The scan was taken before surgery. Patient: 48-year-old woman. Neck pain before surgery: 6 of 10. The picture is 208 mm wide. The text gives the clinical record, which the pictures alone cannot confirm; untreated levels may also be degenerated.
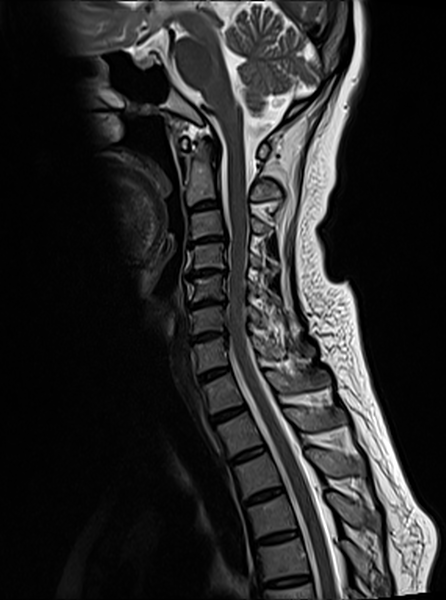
Study: Cervical spine, sagittal T2 MRI.
Clinical diagnosis: symptomatic cervical spondylosis. The levels chosen for surgery are C4/C5 and C5/C6. The patient went on to anterior cervical discectomy and fusion (ACDF) at C4/C5 and C5/C6.